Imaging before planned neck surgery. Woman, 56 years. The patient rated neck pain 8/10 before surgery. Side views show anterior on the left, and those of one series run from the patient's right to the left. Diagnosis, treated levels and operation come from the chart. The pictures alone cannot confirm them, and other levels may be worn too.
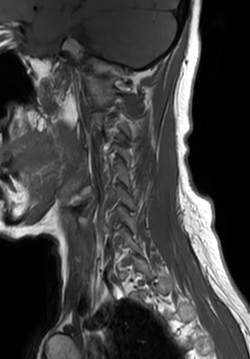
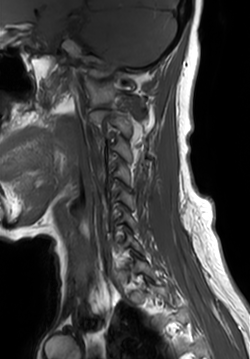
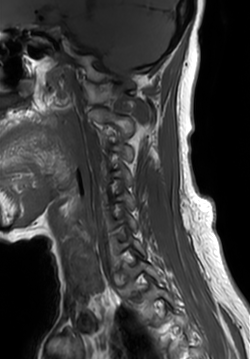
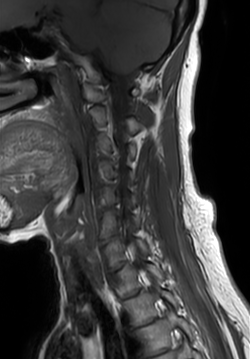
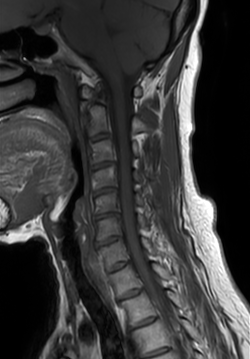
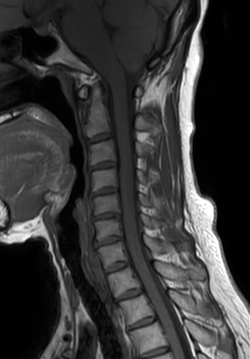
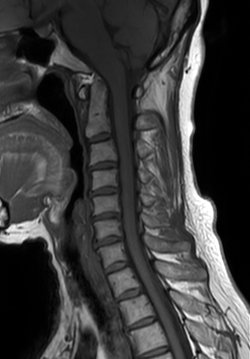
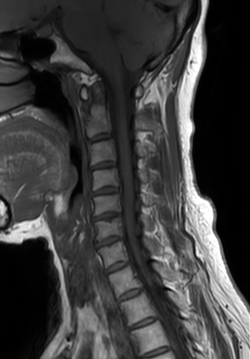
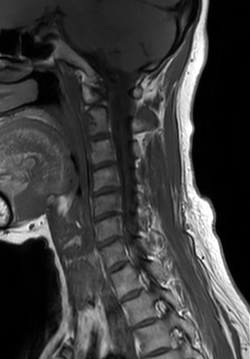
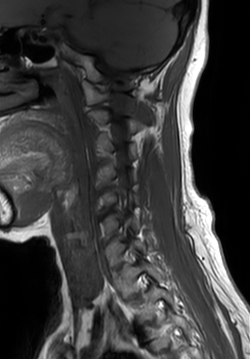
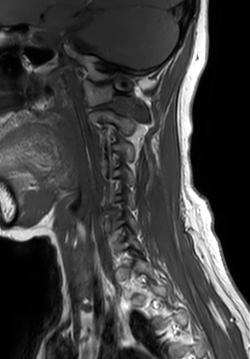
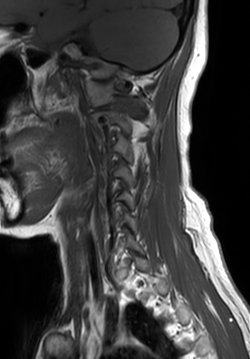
Images 1 to 12: sagittal T1-weighted MRI.
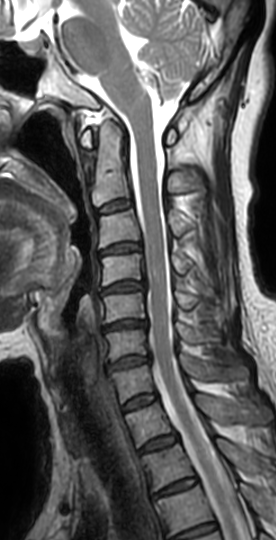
Image 13: sagittal T2 MRI.
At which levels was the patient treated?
C4/C5.
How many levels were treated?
One level.
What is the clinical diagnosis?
Cervical spondylosis.
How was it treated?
The patient went on to anterior discectomy and fusion at C4/C5.